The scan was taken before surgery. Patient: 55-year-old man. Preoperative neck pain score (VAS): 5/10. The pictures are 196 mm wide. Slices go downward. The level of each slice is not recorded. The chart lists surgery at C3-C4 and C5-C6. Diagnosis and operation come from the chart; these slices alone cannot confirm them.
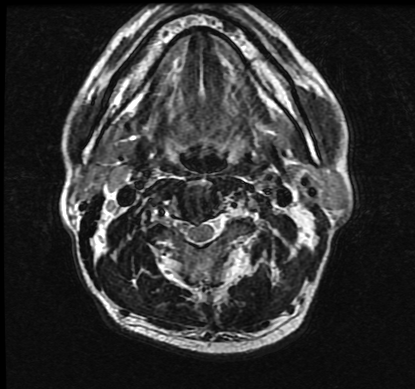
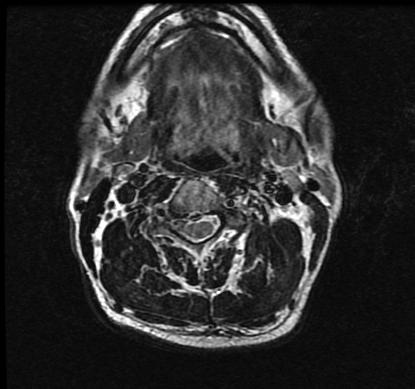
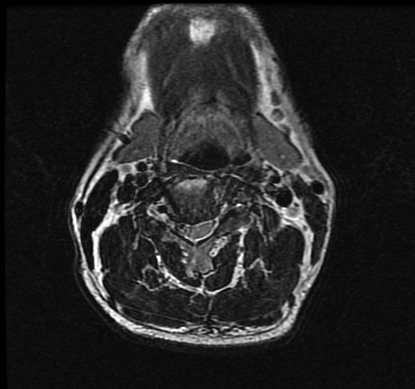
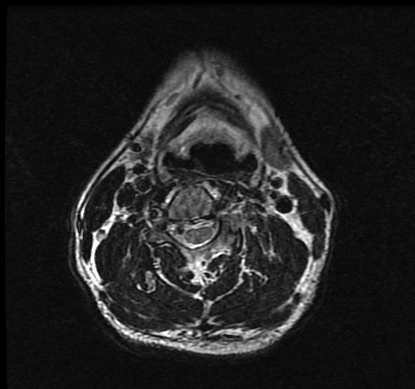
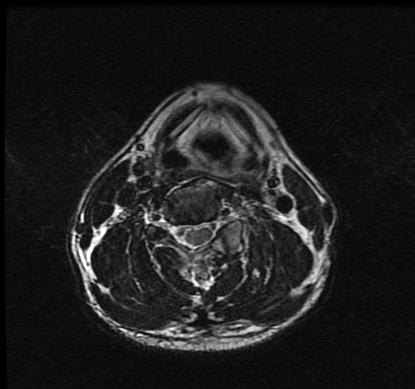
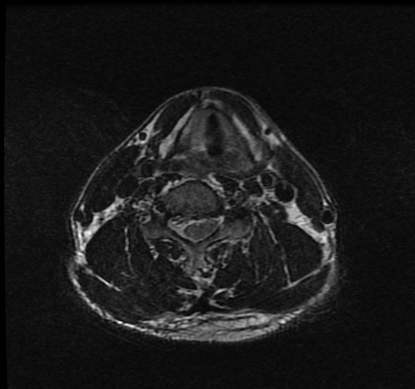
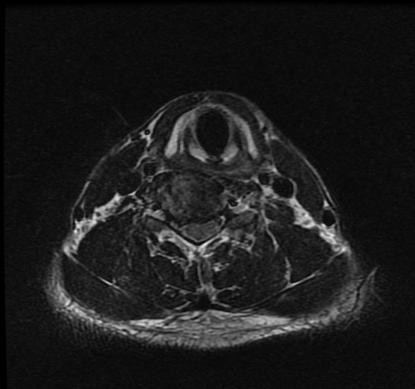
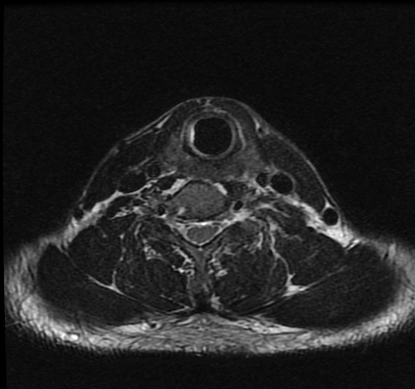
Cervical spine, axial T2-weighted MRI. The patient has symptomatic cervical spondylosis. Surgery was anterior discectomy and fusion.